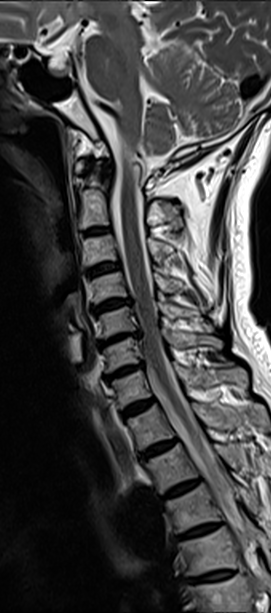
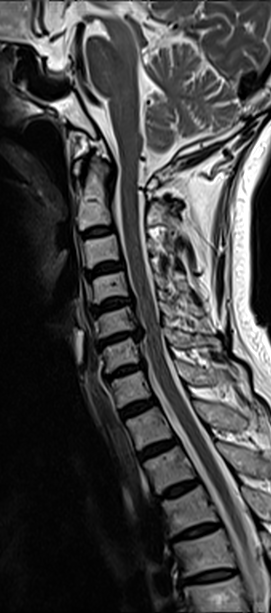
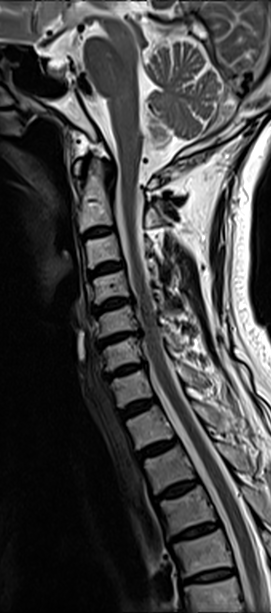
Images 1 to 3: sagittal T2 MRI.
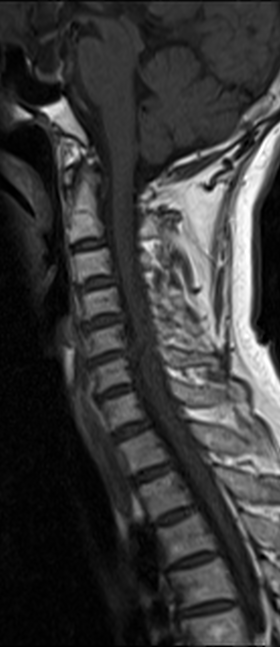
Image 4: sagittal T1-weighted MRI.
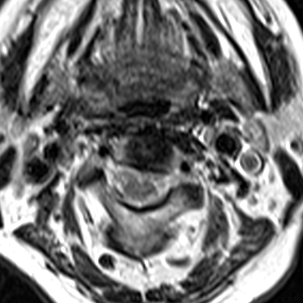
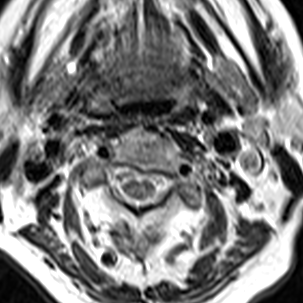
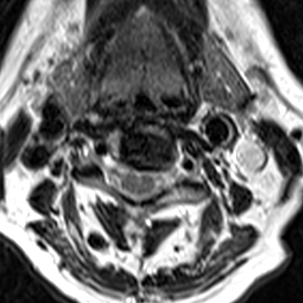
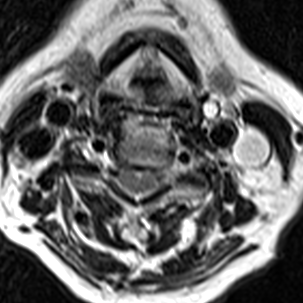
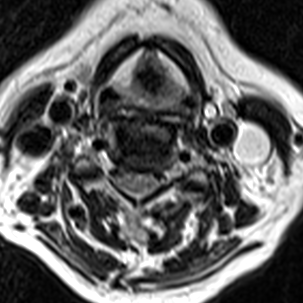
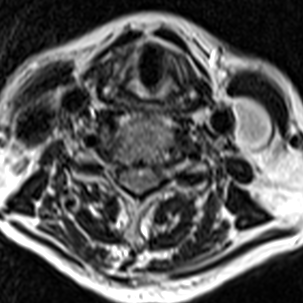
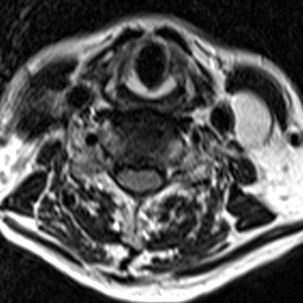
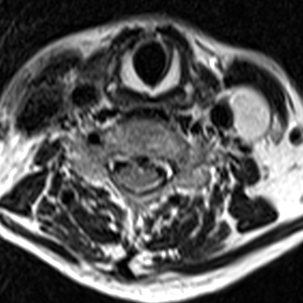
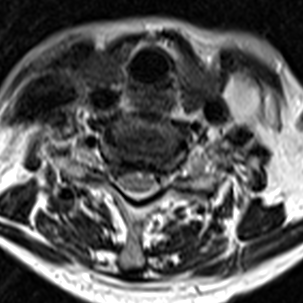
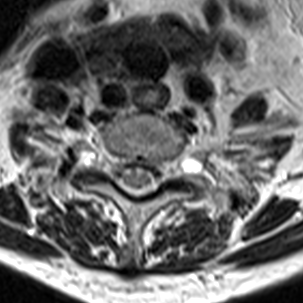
Images 5 to 14: axial T2-weighted MRI.
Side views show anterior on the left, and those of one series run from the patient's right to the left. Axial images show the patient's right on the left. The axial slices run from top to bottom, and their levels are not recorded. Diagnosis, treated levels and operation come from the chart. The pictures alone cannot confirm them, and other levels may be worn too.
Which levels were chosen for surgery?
C4-C5, C5-C6 and C6-C7.
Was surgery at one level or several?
Three levels.
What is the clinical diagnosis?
Symptomatic cervical spondylosis.
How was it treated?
The patient went on to anterior cervical discectomy and fusion at C4-C5, C5-C6 and C6-C7.